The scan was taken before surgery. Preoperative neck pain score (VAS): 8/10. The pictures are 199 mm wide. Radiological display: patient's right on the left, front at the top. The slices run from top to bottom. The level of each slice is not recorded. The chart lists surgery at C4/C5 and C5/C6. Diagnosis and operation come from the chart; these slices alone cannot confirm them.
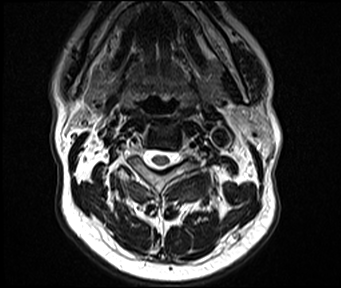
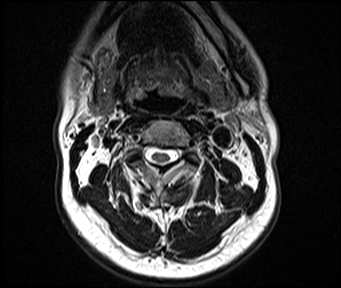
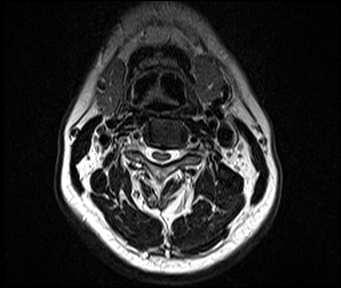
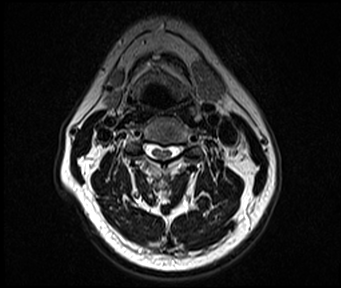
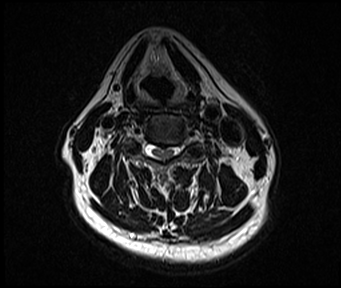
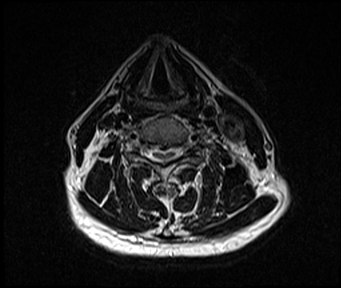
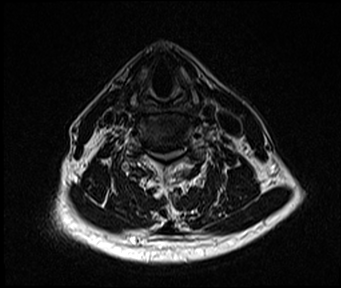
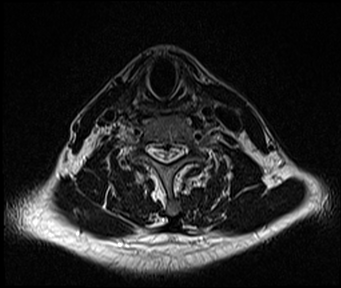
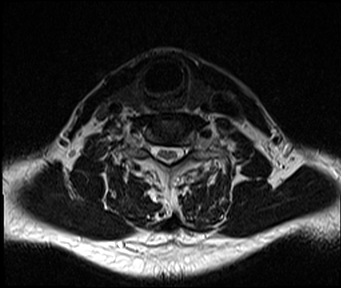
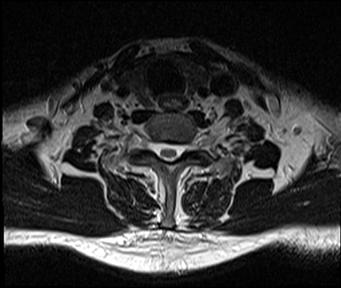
This is a T2-weighted MRI in the axial plane of the neck. The patient has cervical spondylosis. The patient went on to anterior cervical corpectomy and fusion (ACCF).